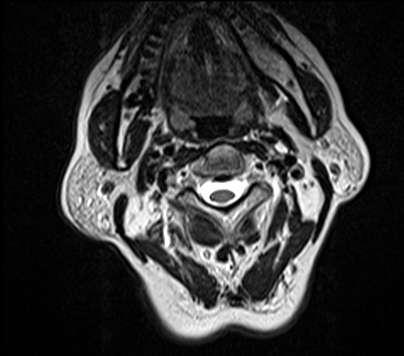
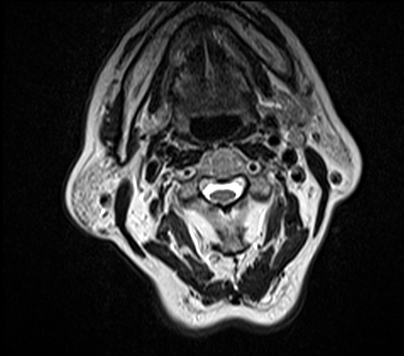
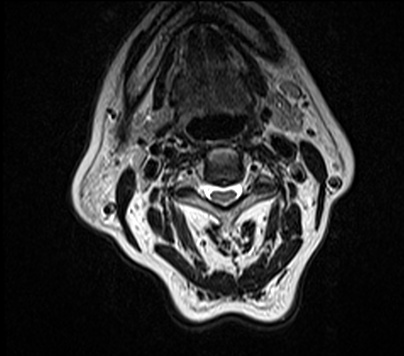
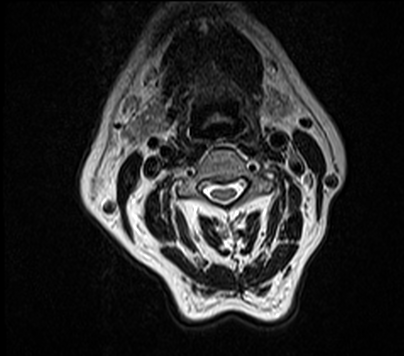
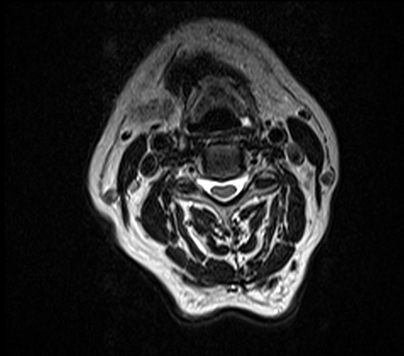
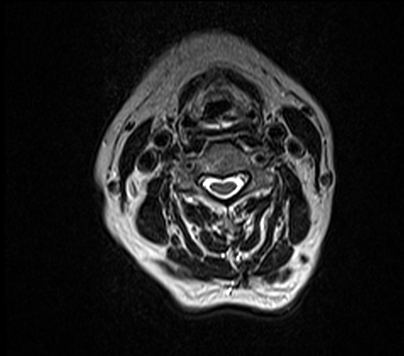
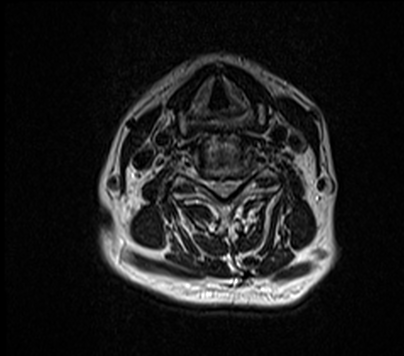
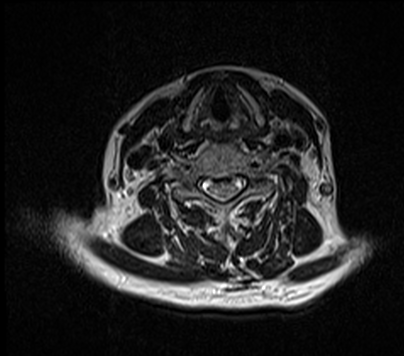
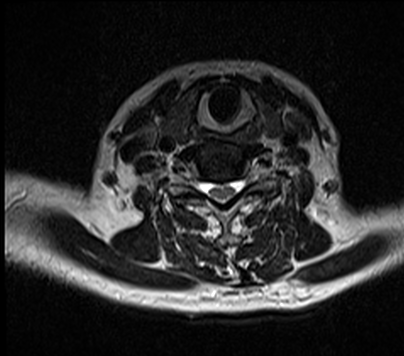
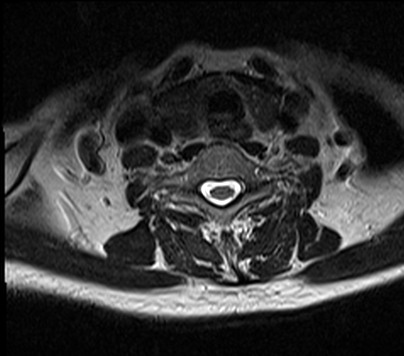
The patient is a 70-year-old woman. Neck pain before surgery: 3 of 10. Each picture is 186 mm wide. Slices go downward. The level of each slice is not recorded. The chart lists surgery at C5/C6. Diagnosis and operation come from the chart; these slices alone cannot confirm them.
This is a transverse T2 MRI of the neck. Diagnosis: cervical spondylosis. The patient went on to ACDF.